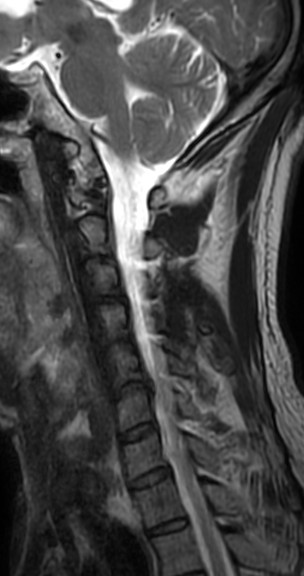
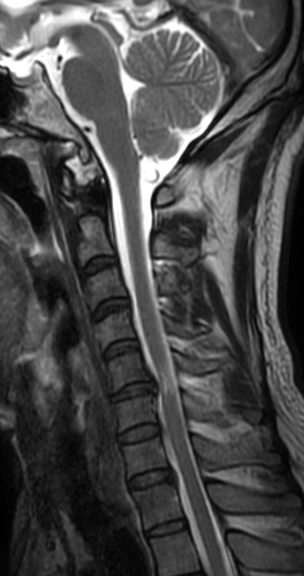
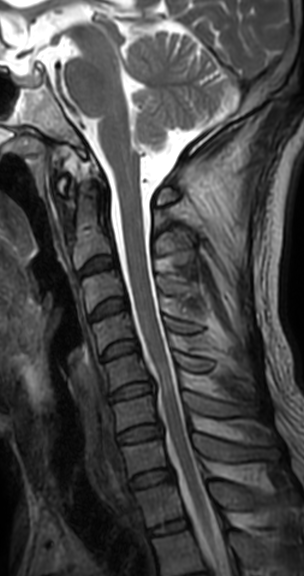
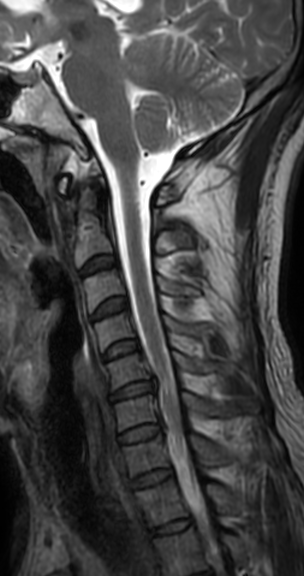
Images 1 to 4: T2-weighted MRI in the sagittal plane.
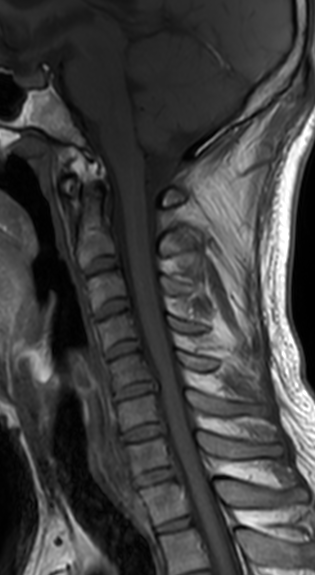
Image 5: sagittal T1 MRI.
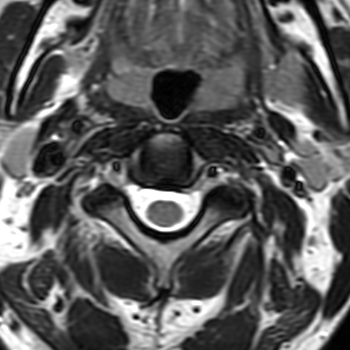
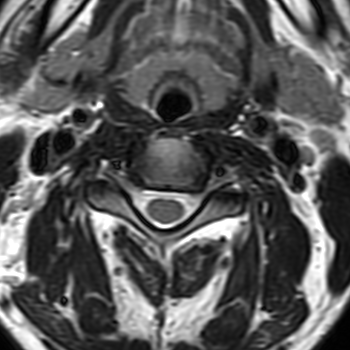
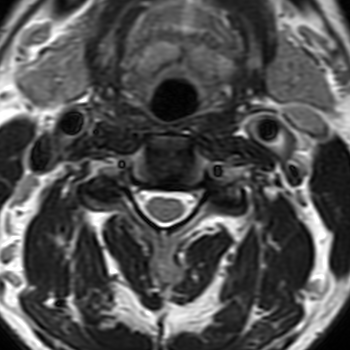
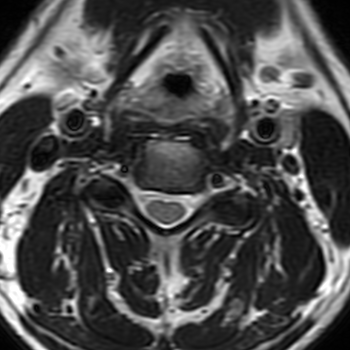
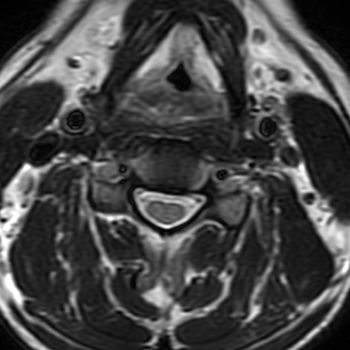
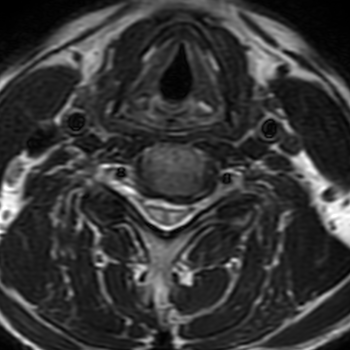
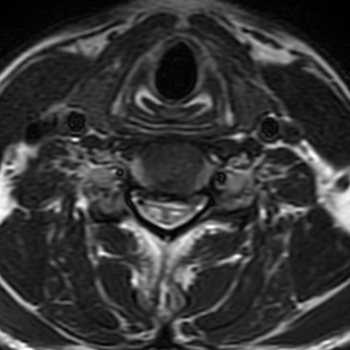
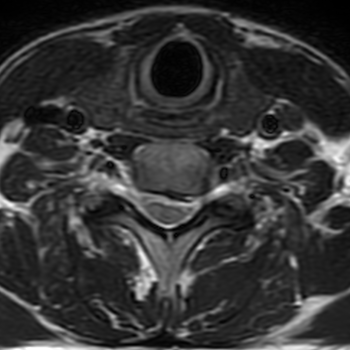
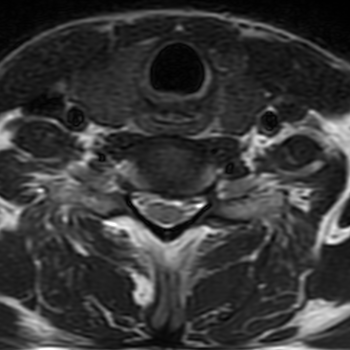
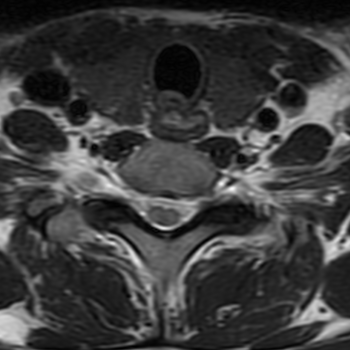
Images 6 to 15: axial T2-weighted MRI.
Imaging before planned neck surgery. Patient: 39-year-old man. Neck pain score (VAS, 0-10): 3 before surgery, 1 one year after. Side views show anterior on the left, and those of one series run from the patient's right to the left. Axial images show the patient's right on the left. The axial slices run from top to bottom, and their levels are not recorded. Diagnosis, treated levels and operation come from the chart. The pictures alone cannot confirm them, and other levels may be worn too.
Clinical diagnosis: cervical spondylosis. One disc level was treated: C5-6. Treatment: anterior cervical discectomy and fusion, C5-6.